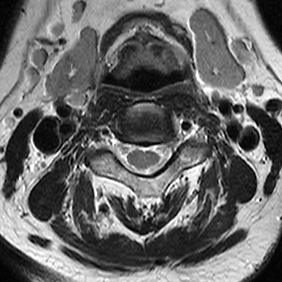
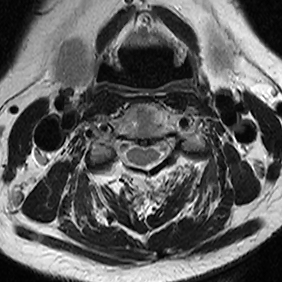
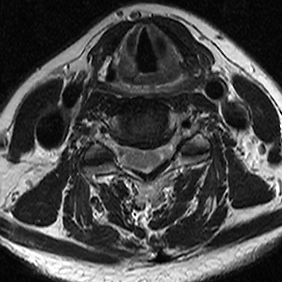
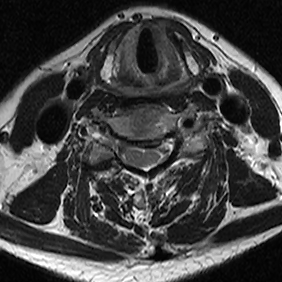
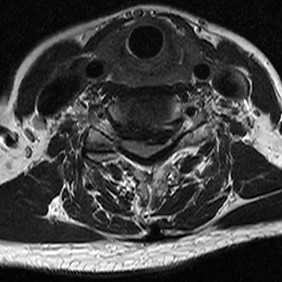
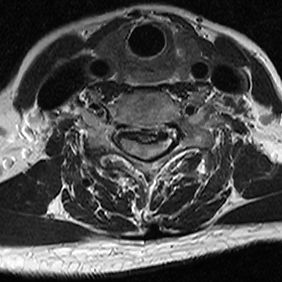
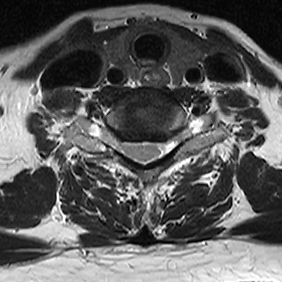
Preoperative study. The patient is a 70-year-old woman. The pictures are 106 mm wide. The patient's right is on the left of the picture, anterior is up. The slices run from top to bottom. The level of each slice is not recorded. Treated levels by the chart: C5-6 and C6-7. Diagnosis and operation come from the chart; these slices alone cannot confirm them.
Study: This is a T2-weighted MRI in the axial plane of the neck.
Clinical diagnosis: cervical spondylosis. Surgery was ACCF.